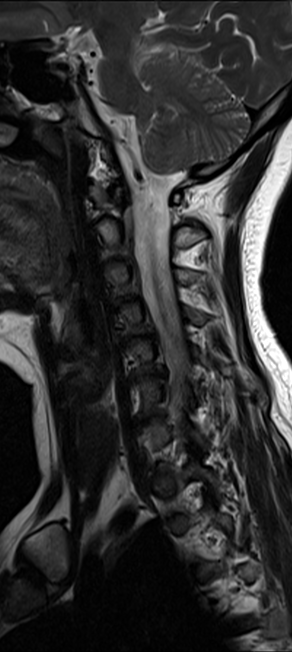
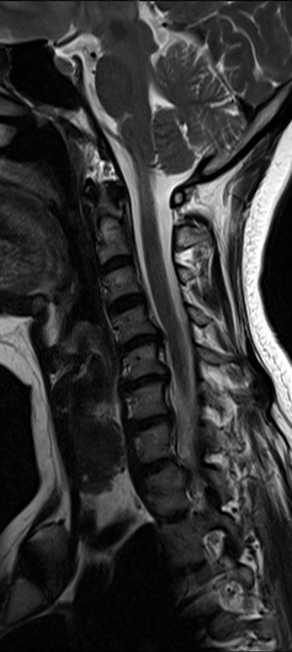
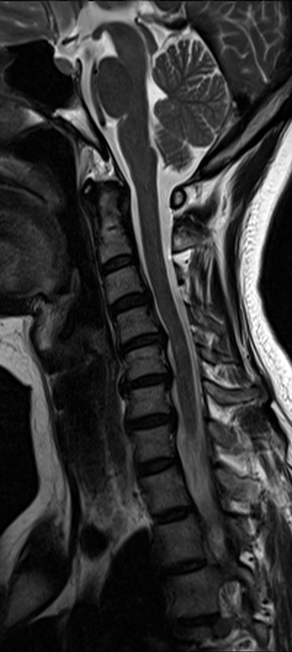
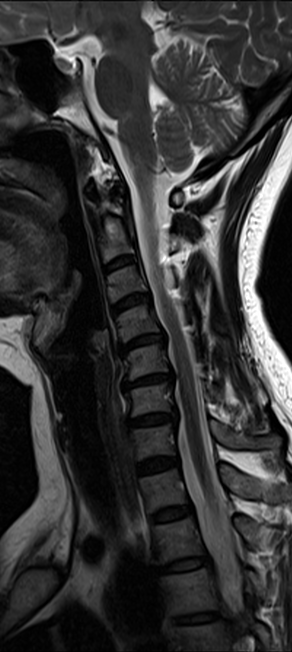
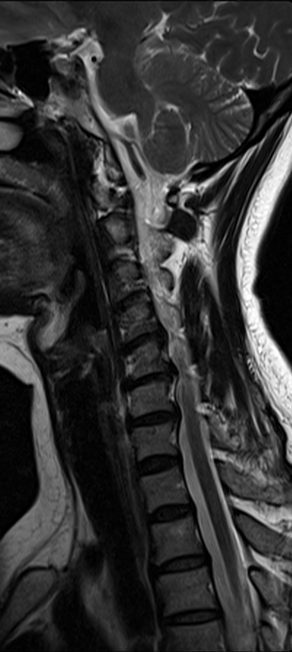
Images 1 to 5: sagittal T2 MRI.
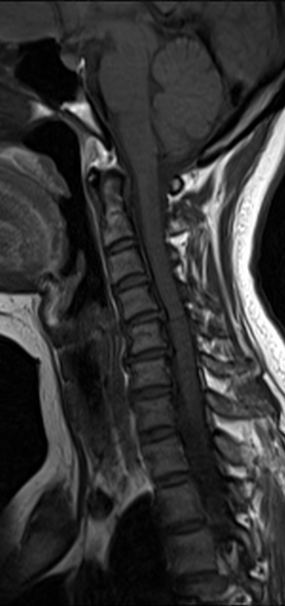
Image 6: sagittal T1 MRI.
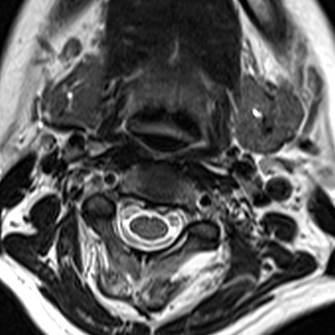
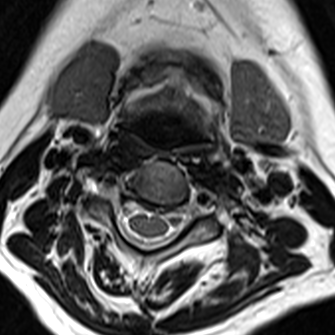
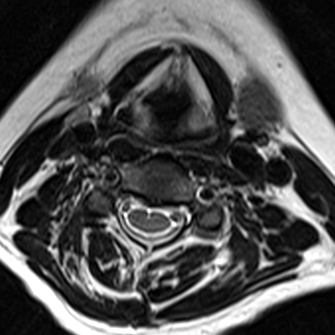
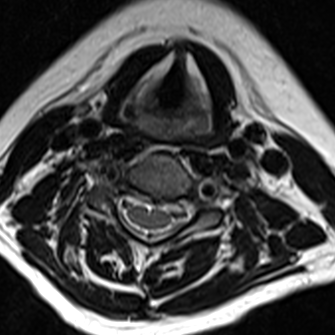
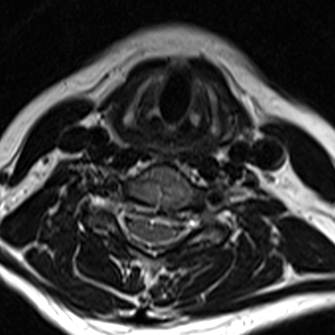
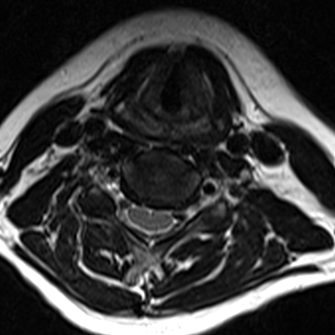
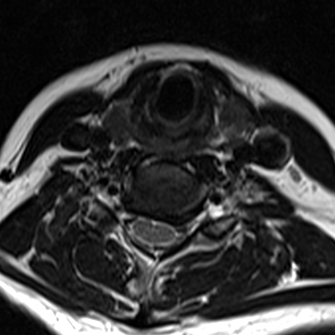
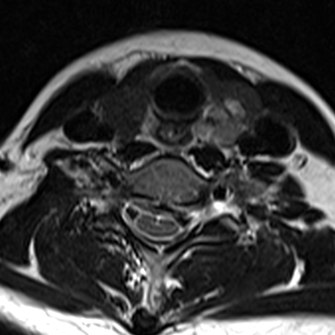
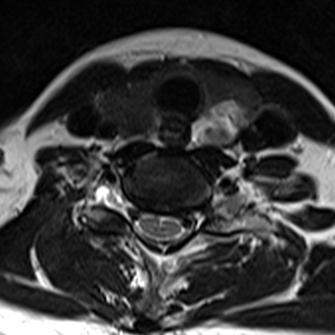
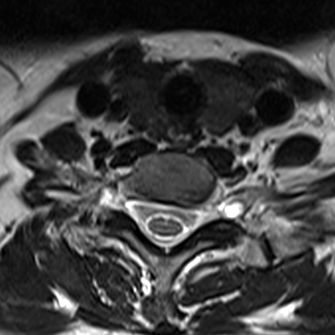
Images 7 to 16: axial T2-weighted MRI.
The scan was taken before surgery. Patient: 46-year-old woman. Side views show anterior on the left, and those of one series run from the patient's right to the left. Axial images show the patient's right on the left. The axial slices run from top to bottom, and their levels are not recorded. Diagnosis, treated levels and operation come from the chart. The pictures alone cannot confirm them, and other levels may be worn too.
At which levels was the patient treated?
C4/C5 and C5/C6.
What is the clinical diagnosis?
Spondylosis of the cervical spine.
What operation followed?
Treatment: anterior cervical discectomy and fusion, C4/C5 and C5/C6.